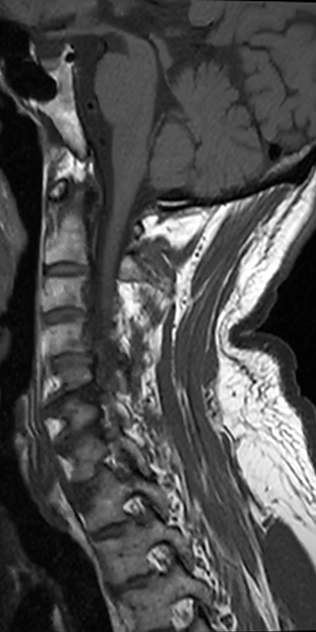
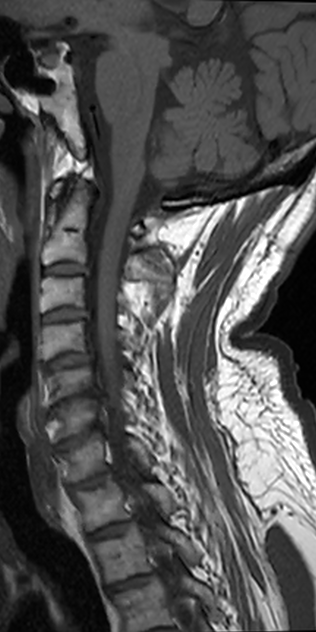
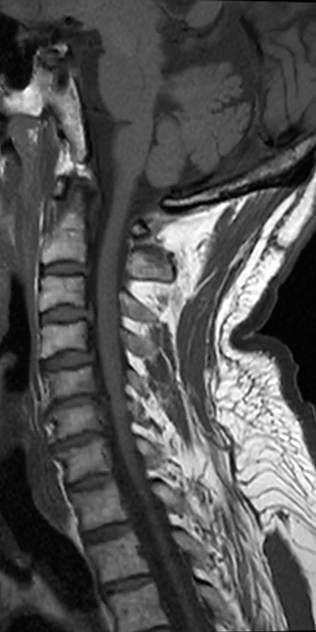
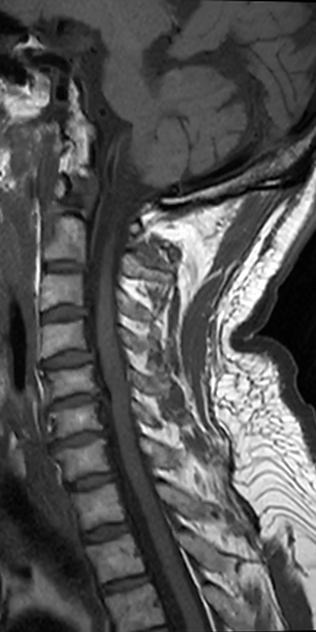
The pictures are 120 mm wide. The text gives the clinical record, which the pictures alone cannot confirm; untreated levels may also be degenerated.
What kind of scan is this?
This is a sagittal T1-weighted MRI of the neck.
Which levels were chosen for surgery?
C5/C6 and C6/C7.
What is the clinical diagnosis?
Symptomatic cervical spondylosis.
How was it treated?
Treatment: anterior discectomy and fusion, C5/C6 and C6/C7.